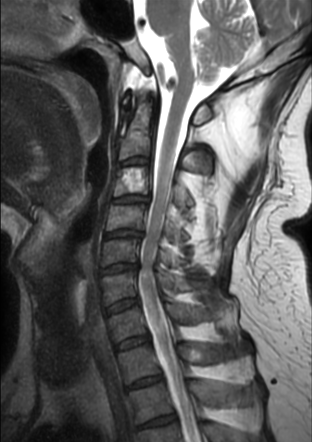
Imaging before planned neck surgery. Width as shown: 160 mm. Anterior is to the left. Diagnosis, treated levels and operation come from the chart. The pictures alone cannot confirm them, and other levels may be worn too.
- This is a sagittal T2-weighted MRI of the neck.
- The patient has cervical spondylosis.
- Surgery treated C5/C6.
- Treatment: ACDF, C5/C6.